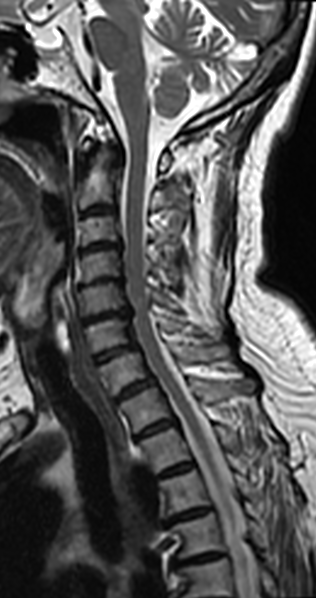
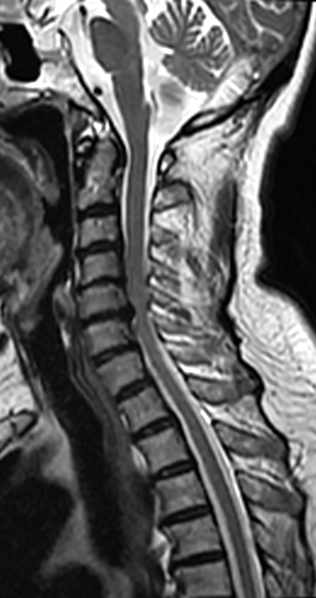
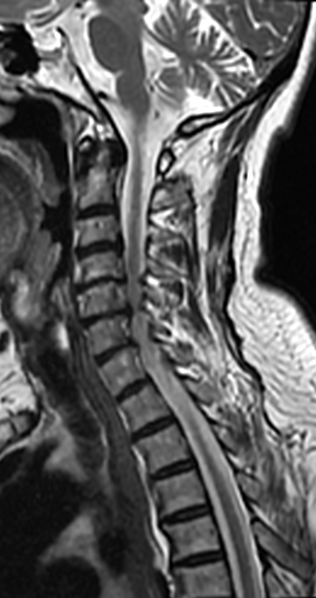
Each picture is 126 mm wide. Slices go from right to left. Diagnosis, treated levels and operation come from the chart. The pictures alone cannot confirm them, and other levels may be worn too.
Cervical spine, T2-weighted MRI in the sagittal plane. The patient has cervical spondylosis with both myelopathy and radiculopathy. Two disc levels were treated: C4/C5 and C5/C6. The patient went on to anterior cervical discectomy and fusion (ACDF) at C4/C5 and C5/C6.